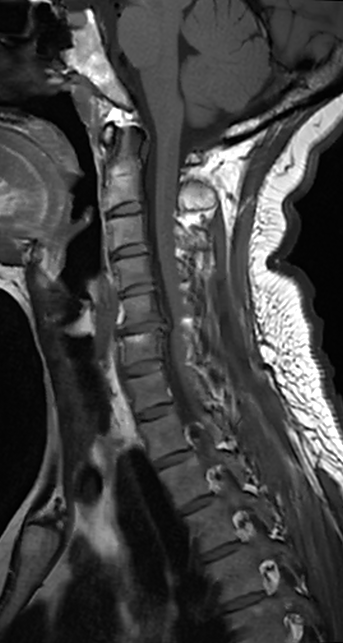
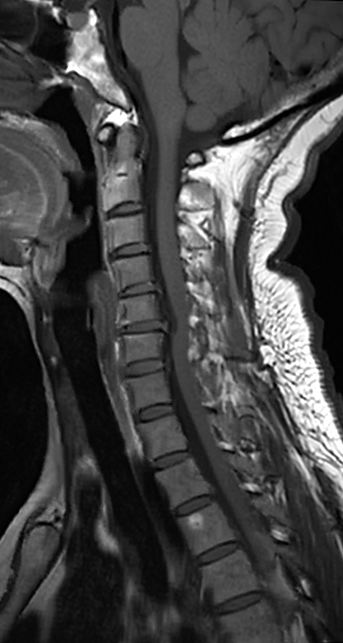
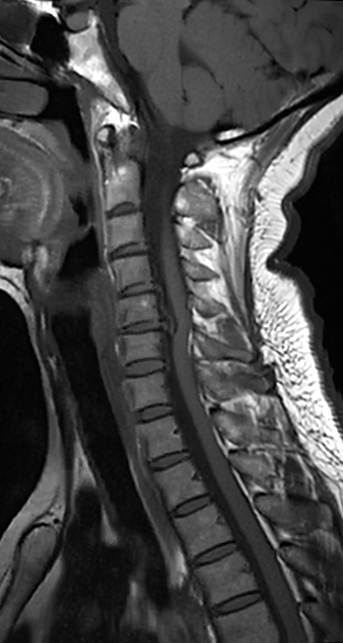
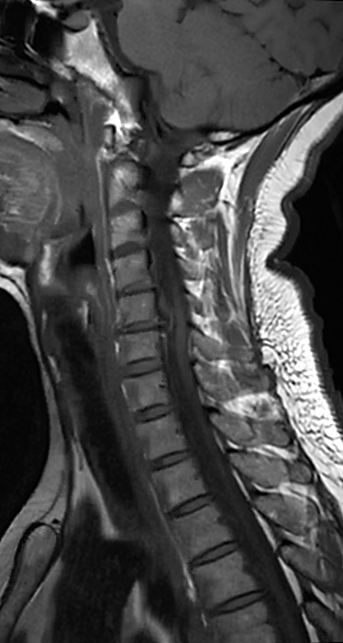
Images 1 to 4: sagittal T1 MRI.
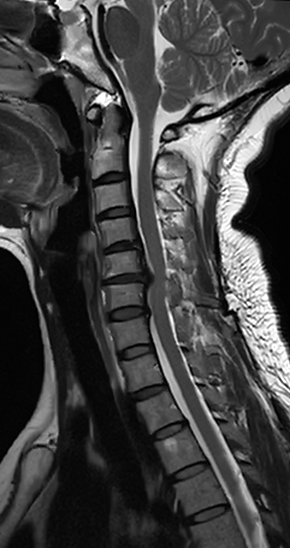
Image 5: sagittal T2-weighted MRI.
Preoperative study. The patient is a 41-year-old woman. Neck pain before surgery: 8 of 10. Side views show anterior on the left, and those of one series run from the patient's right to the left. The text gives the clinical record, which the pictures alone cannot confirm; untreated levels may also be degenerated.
The clinical diagnosis was spondylosis of the cervical spine. Surgery treated C5-6.